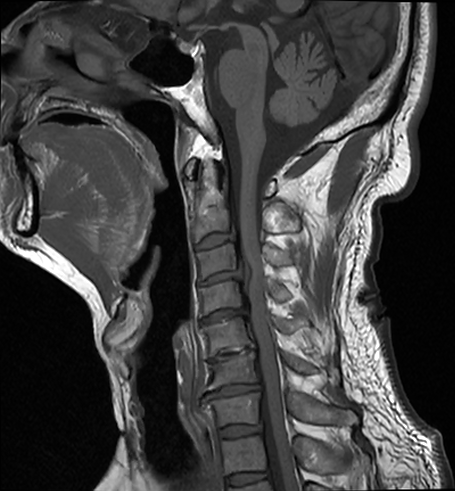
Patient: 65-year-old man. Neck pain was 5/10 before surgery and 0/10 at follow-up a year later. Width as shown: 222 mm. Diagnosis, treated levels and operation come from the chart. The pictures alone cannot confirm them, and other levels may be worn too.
- Cervical spine, T1-weighted MRI in the sagittal plane.
- Diagnosis: cervical spondylosis.
- Surgery treated C3/C4.